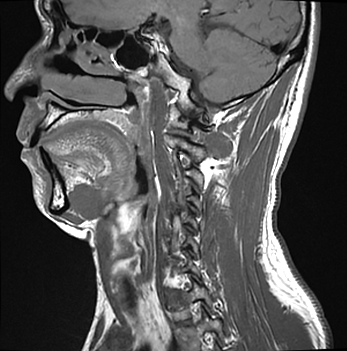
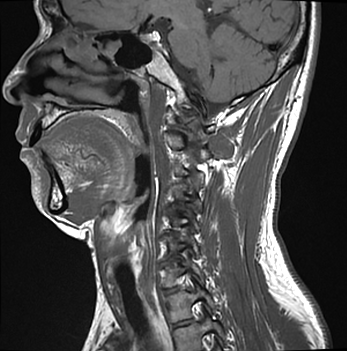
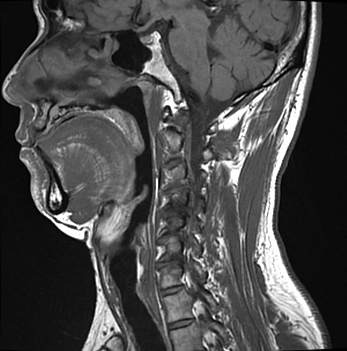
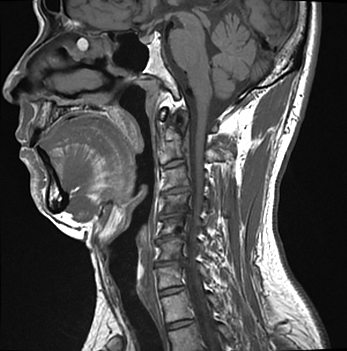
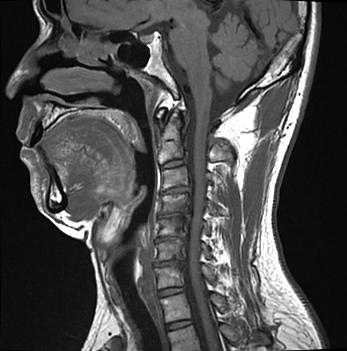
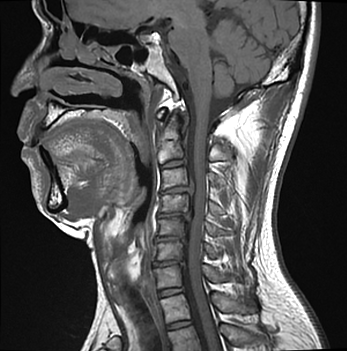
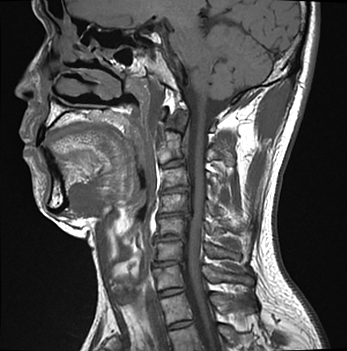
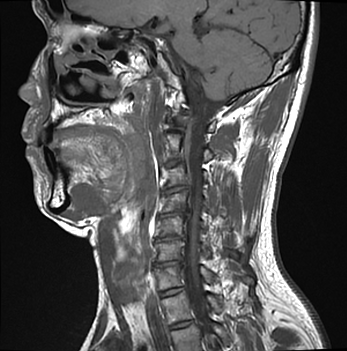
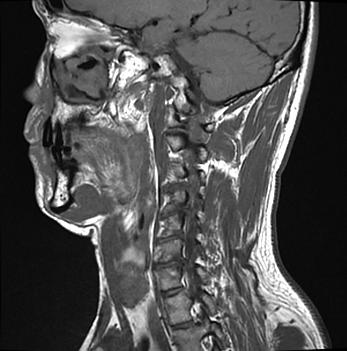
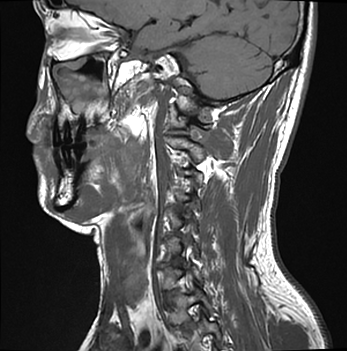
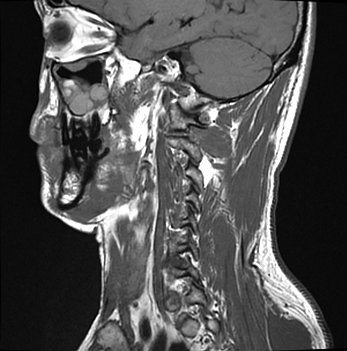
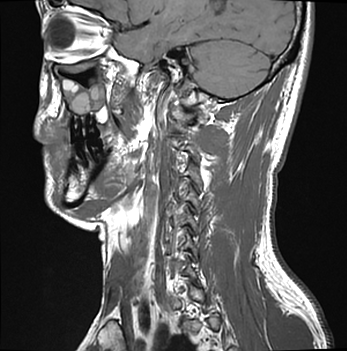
Images 1 to 12: sagittal T1-weighted MRI.
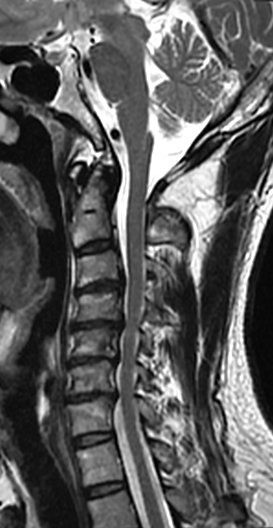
Image 13: sagittal T2-weighted MRI.
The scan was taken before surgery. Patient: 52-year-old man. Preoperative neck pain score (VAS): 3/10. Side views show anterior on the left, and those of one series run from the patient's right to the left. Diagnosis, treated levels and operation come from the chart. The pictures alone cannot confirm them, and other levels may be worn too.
Diagnosis: symptomatic cervical spondylosis. One disc level was treated: C4/C5.